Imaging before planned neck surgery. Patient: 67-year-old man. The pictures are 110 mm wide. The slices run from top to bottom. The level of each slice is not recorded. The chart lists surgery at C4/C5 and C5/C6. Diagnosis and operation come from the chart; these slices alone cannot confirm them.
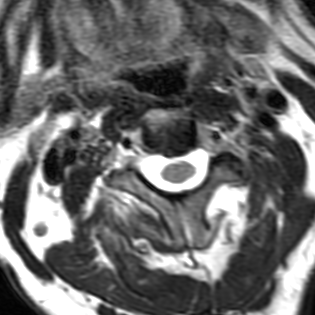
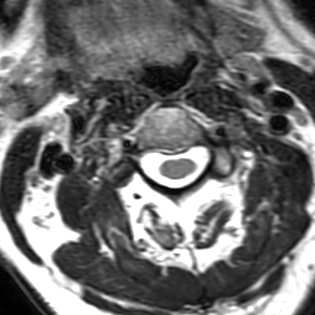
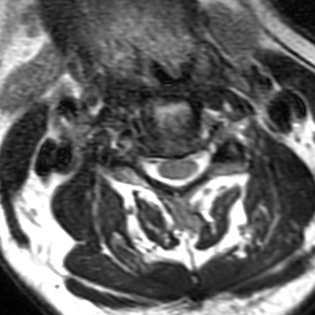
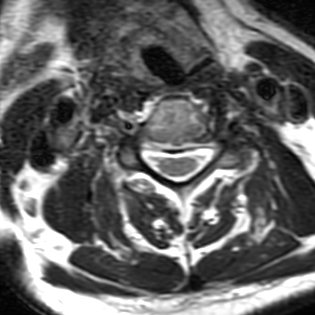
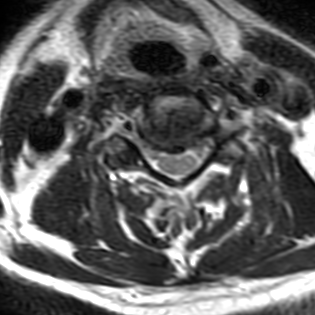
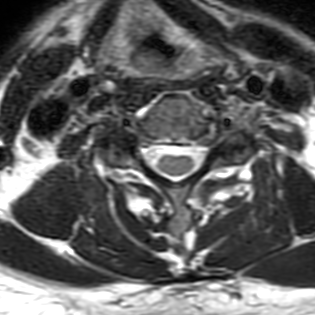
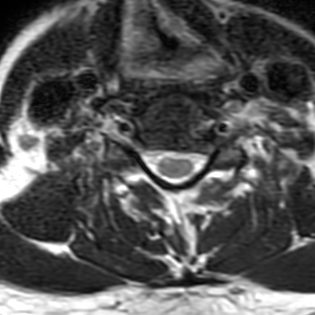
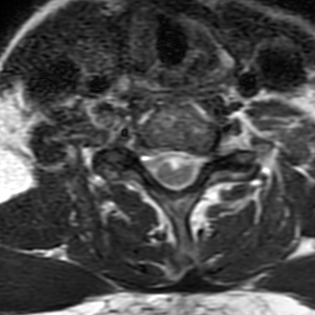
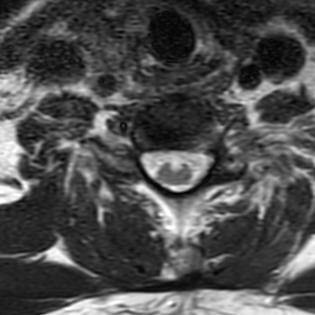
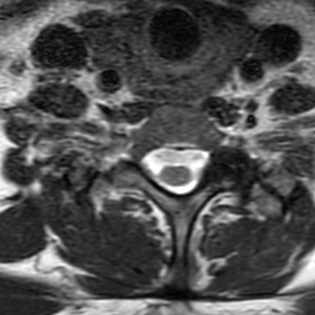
- This is an axial T2-weighted MRI of the neck.
- The clinical diagnosis was cervical spondylosis.
- Surgery was ACDF.